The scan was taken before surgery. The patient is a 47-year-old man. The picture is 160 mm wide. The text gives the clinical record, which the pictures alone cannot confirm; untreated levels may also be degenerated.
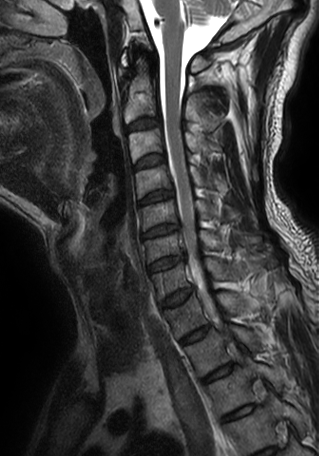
- Sagittal T2 MRI of the cervical spine.
- The patient has cervical spondylosis.
- Surgery treated C5/C6 and C6/C7.
- The patient went on to anterior cervical corpectomy and fusion of C6, which treats C5/C6 and C6/C7.